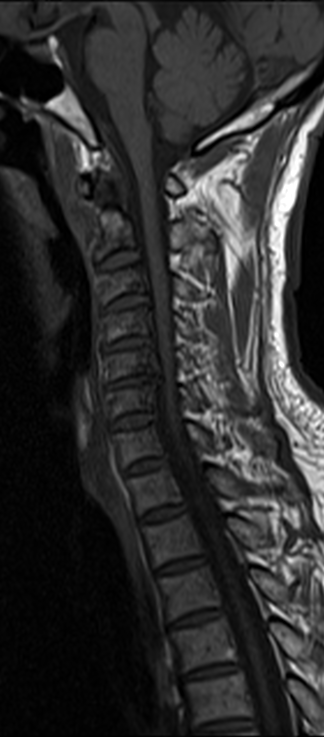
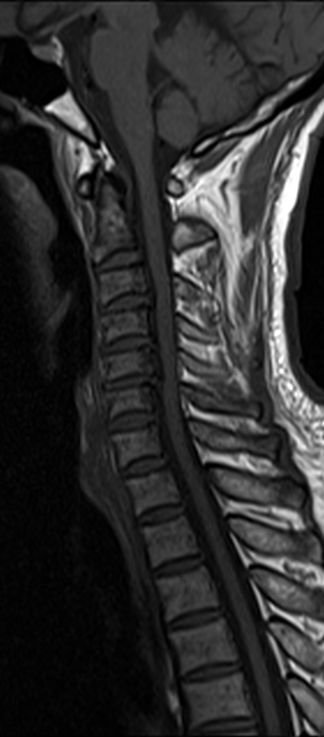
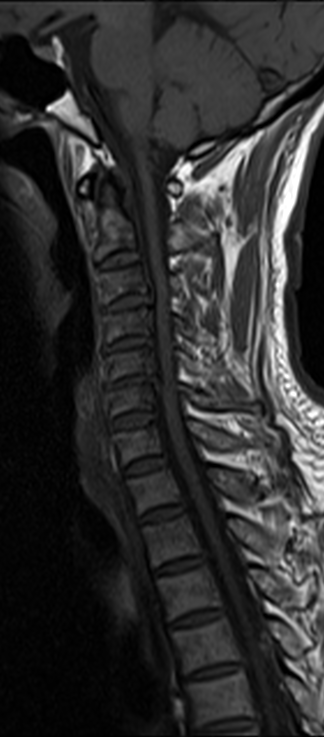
Images 1 to 3: T1-weighted MRI in the sagittal plane.
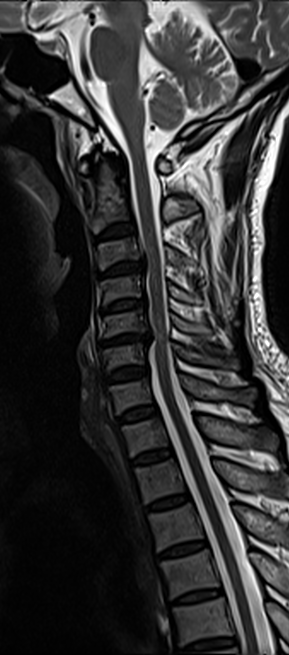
Image 4: sagittal T2 MRI.
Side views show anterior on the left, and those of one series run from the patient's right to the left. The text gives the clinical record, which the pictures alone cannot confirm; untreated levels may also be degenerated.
{"study": "cervical spine", "clinical_diagnosis": "spondylosis of the cervical spine", "levels": ["C3-4", "C4-5", "C5-6"], "operation": "ACDF"}